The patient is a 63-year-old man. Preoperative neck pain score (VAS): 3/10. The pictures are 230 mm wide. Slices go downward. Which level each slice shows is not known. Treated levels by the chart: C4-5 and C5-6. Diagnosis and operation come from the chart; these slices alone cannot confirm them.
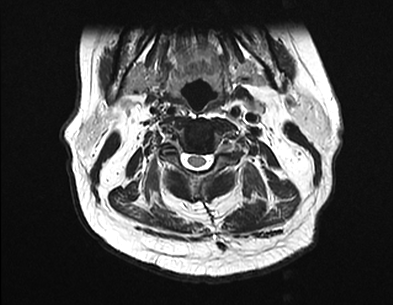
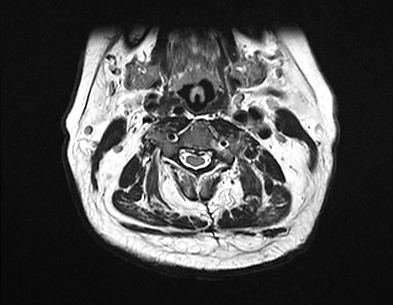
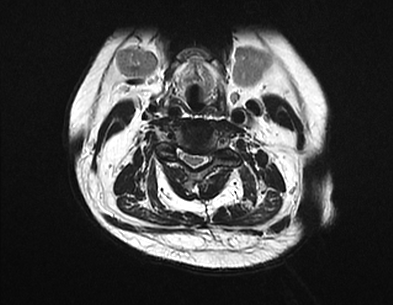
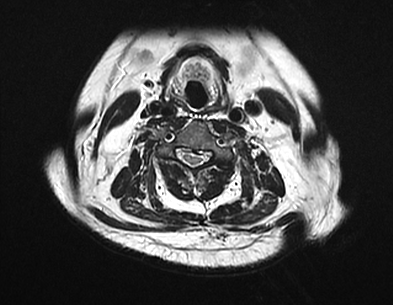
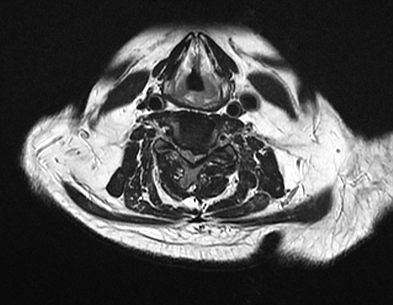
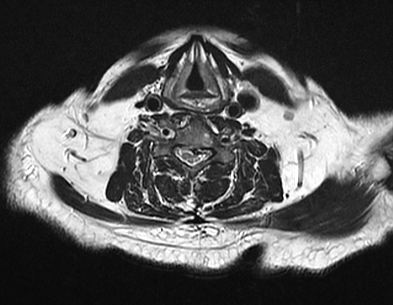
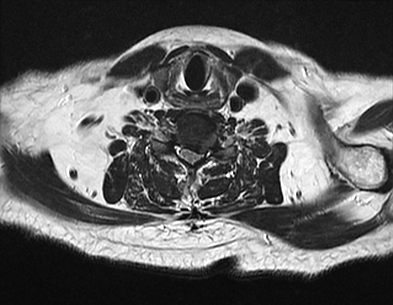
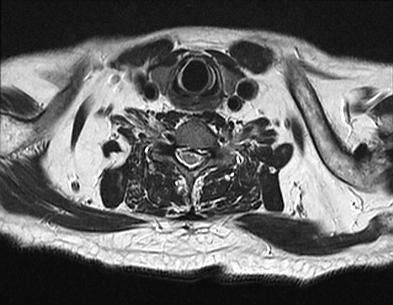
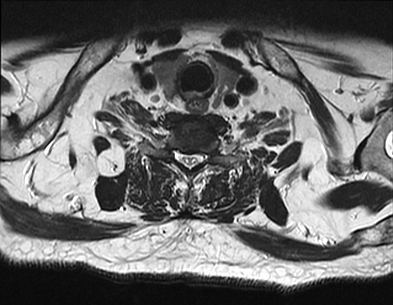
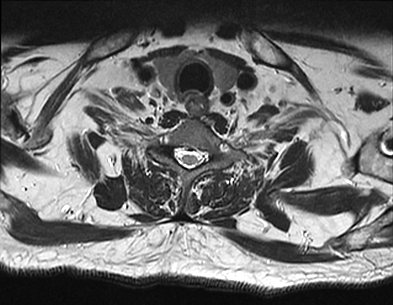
Cervical spine, transverse T2 MRI. The clinical diagnosis was symptomatic cervical spondylosis. Treatment: anterior corpectomy and fusion.